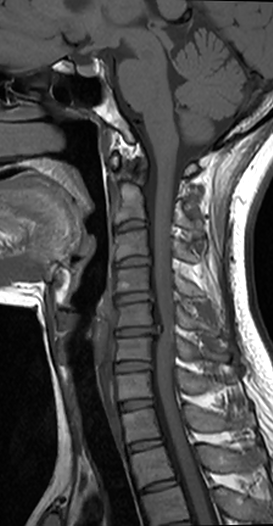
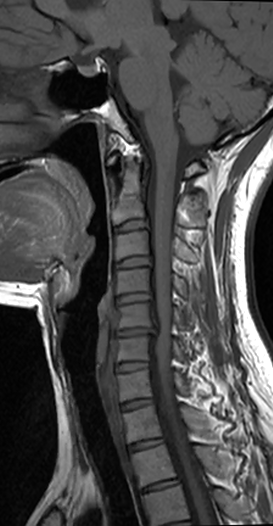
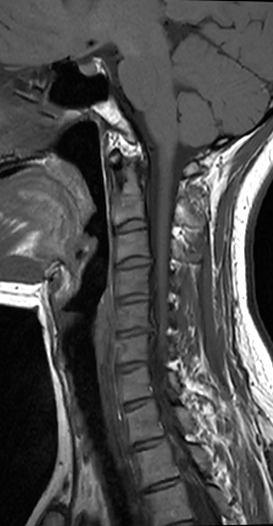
Images 1 to 3: T1-weighted MRI in the sagittal plane.
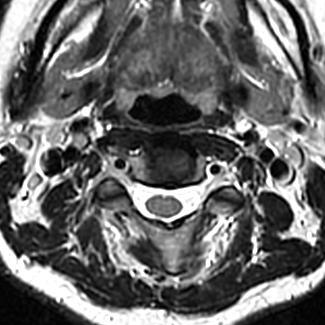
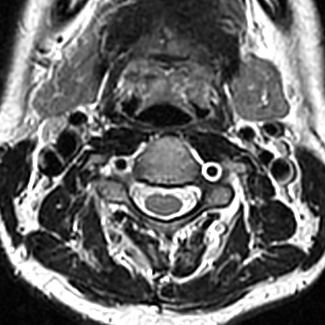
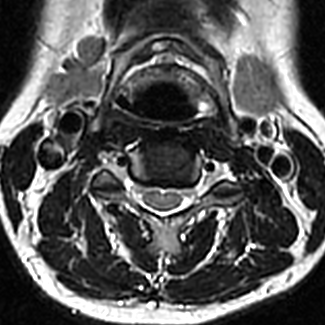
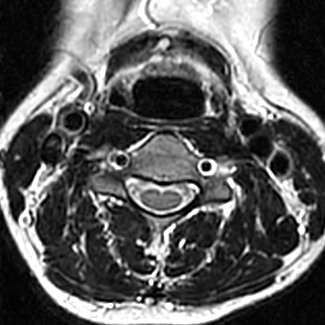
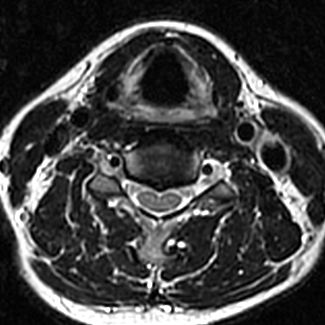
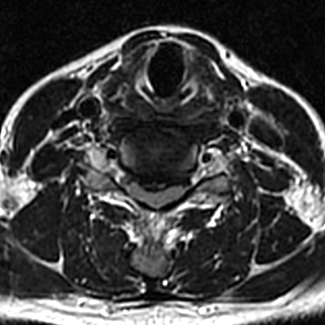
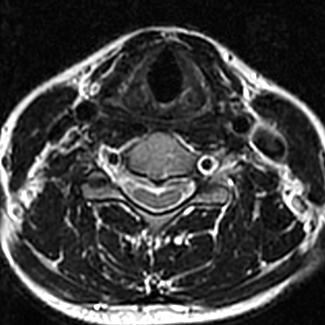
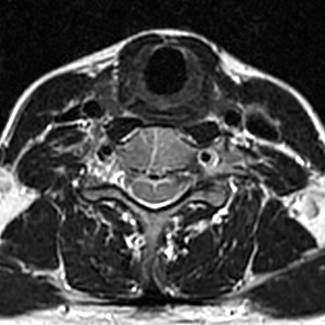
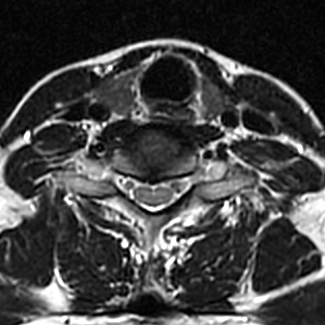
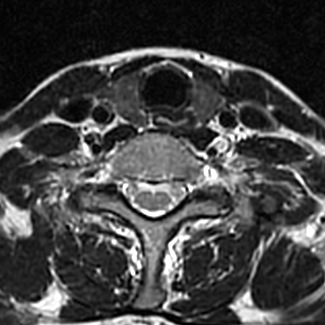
Images 4 to 13: transverse T2 MRI.
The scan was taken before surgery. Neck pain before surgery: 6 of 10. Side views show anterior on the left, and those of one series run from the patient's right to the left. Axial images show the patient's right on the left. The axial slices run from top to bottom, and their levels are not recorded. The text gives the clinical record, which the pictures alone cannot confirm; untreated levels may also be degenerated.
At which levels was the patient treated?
C5-6.
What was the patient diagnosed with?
Cervical spondylotic myeloradiculopathy.
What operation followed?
The patient went on to anterior cervical discectomy and fusion (ACDF) at C5-6.